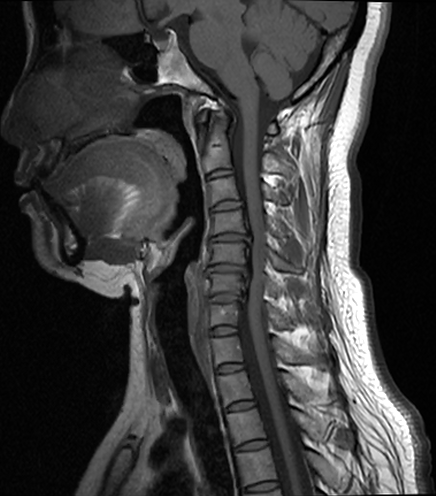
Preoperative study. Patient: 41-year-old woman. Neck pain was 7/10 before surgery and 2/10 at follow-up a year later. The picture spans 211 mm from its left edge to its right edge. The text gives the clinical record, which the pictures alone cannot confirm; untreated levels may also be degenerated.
This is a T1-weighted MRI in the sagittal plane of the neck. Diagnosis: cervical spondylosis. Surgery treated C4-5, C5-6 and C6-7. Surgery was combined ACDF and ACCF at C4-5, C5-6 and C6-7.